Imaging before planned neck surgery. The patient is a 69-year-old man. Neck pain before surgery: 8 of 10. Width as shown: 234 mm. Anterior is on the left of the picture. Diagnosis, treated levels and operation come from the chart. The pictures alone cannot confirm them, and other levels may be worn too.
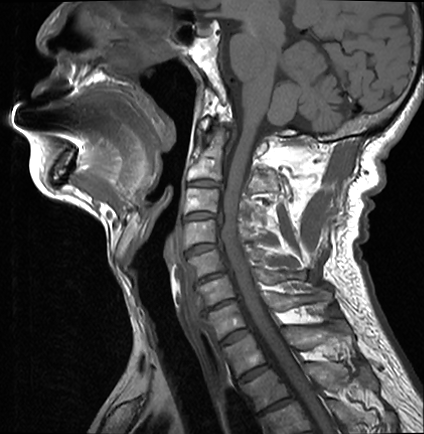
- Sagittal T1 MRI of the cervical spine.
- Clinical diagnosis: spondylosis of the cervical spine.
- The levels chosen for surgery are C3/C4, C4/C5 and C5/C6.
- The patient went on to anterior discectomy and fusion at C3/C4, C4/C5 and C5/C6.